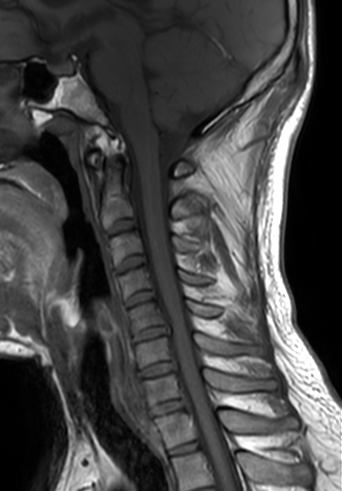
Image 1: T1-weighted MRI in the sagittal plane.
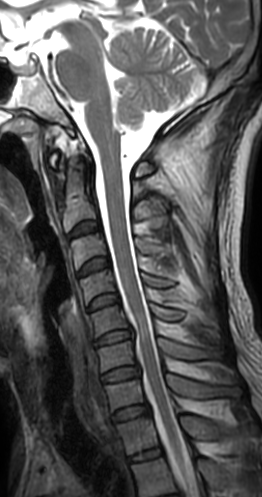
Image 2: sagittal T2-weighted MRI.
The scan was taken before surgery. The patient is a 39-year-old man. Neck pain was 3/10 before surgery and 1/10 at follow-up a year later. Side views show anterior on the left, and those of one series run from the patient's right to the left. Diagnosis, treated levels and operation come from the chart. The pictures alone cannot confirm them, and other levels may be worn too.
The clinical diagnosis was spondylosis of the cervical spine. Surgery treated C5-6. Surgery was anterior discectomy and fusion at C5-6.